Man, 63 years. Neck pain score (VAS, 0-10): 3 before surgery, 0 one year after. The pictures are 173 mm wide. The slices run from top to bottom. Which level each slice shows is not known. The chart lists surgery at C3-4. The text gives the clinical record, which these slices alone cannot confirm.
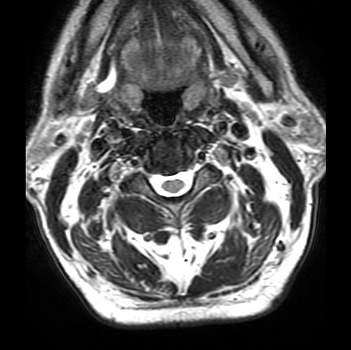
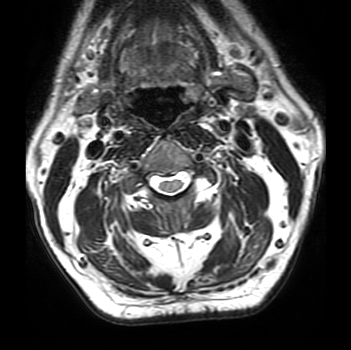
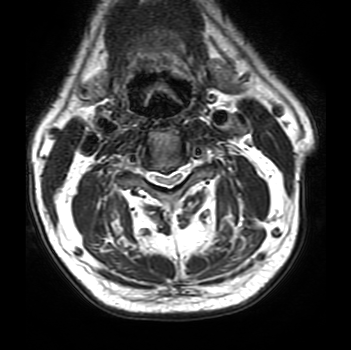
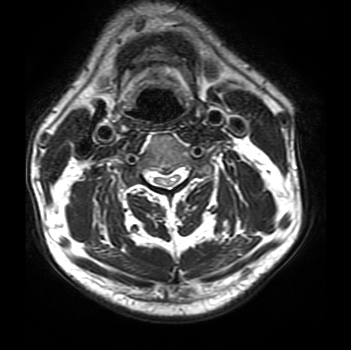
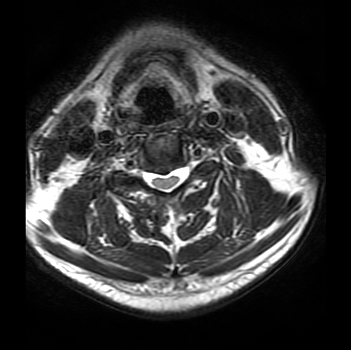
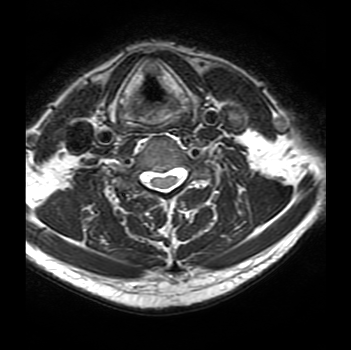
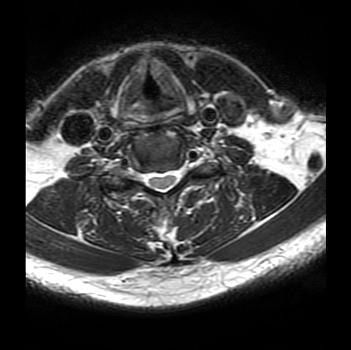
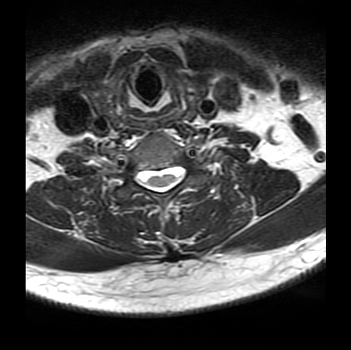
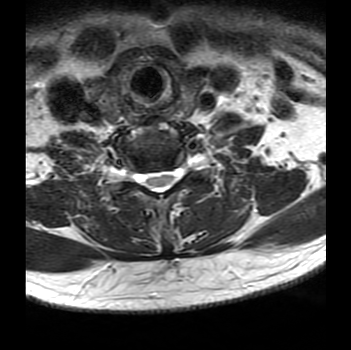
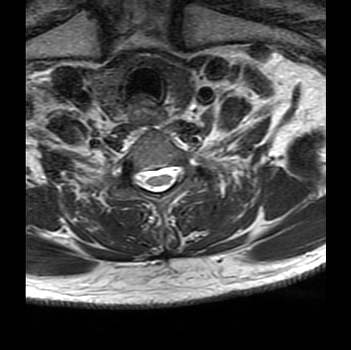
- This is a transverse T2 MRI of the neck.
- The patient has cervical spondylosis.
- Surgery was anterior cervical discectomy and fusion (ACDF).